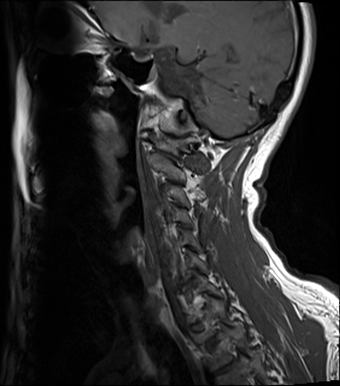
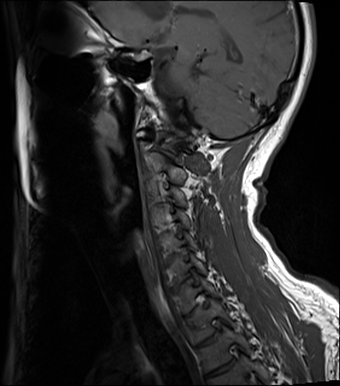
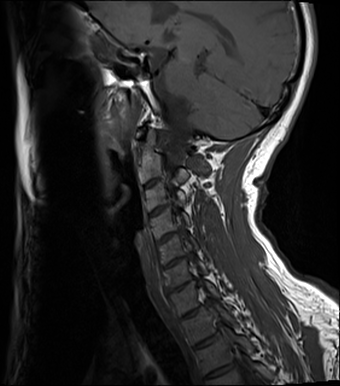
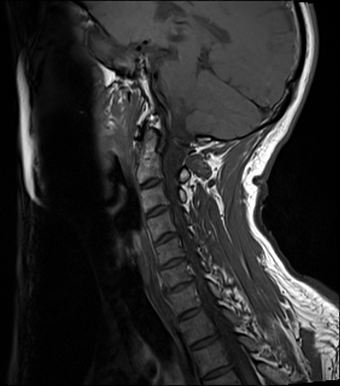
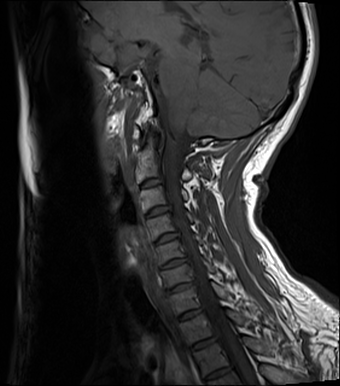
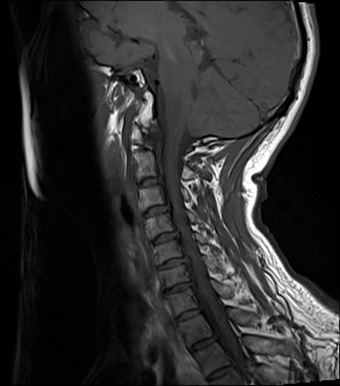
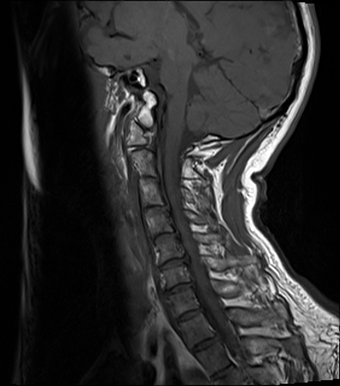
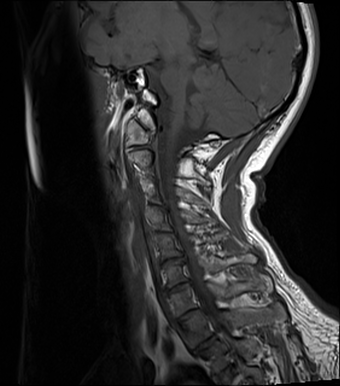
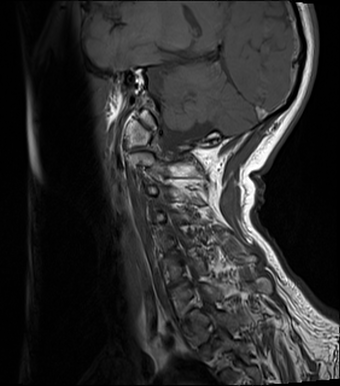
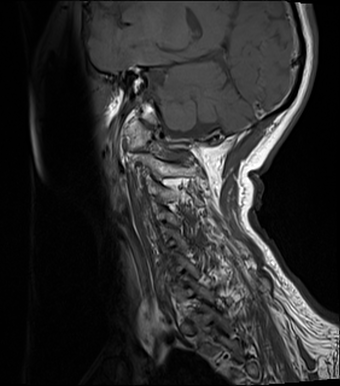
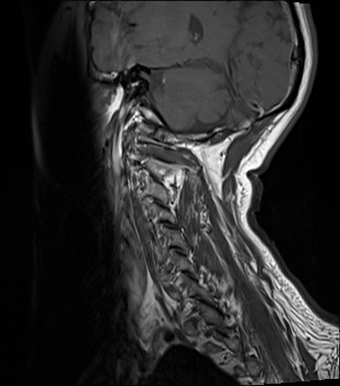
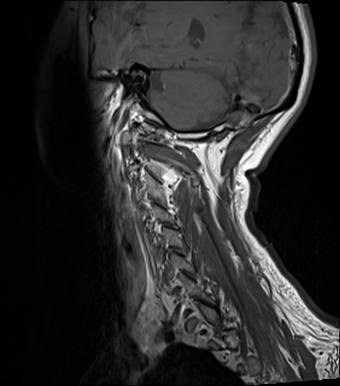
Images 1 to 12: sagittal T1-weighted MRI.
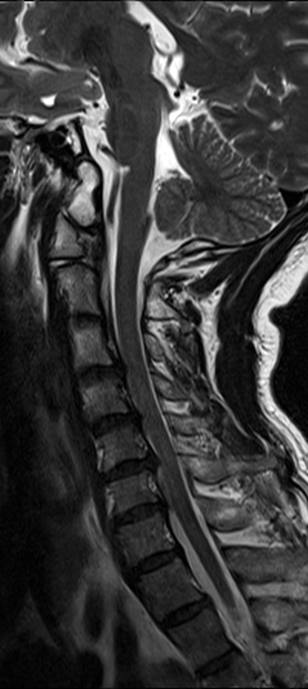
Image 13: sagittal T2-weighted MRI.
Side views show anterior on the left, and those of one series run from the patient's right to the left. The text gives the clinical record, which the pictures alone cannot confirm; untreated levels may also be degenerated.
Clinical diagnosis: spondylosis of the cervical spine. Surgery treated C5/C6 and C6/C7. The patient went on to anterior cervical discectomy and fusion (ACDF) at C5/C6 and C6/C7.